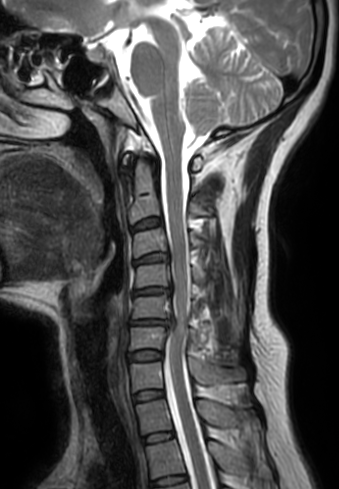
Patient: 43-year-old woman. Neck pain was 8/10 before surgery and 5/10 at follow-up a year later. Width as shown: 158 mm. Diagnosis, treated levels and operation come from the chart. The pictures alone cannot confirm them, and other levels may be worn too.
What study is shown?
Sagittal T2-weighted MRI of the cervical spine.
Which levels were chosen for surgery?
C4-C5 and C5-C6.
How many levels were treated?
Two levels.
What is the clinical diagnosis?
Cervical spondylosis with both myelopathy and radiculopathy.
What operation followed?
The patient went on to ACDF at C4-C5 and C5-C6.